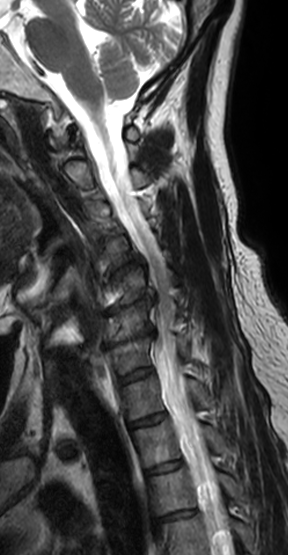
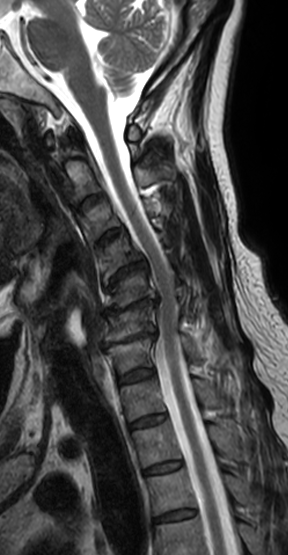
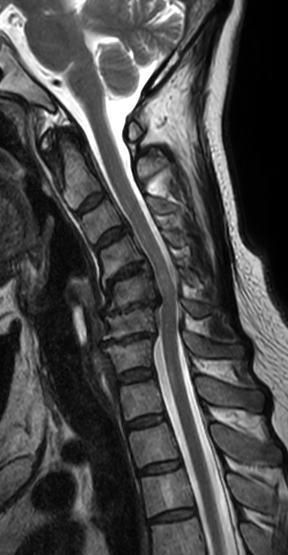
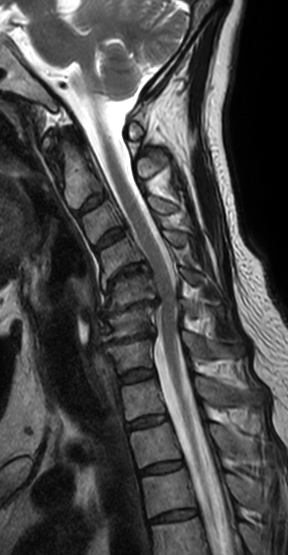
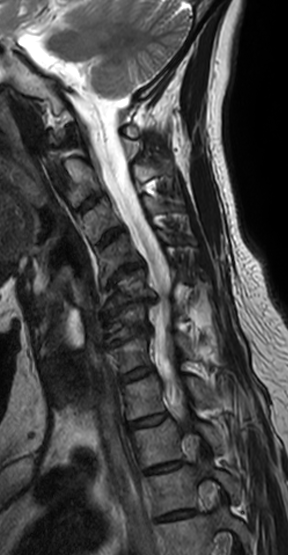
Images 1 to 5: sagittal T2 MRI.
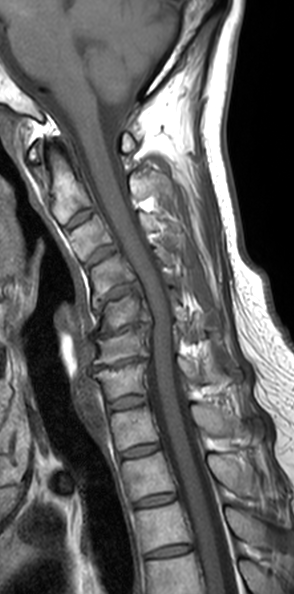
Image 6: sagittal T1-weighted MRI.
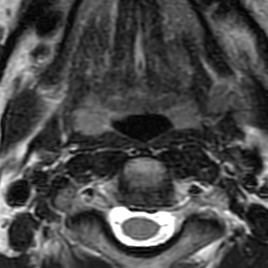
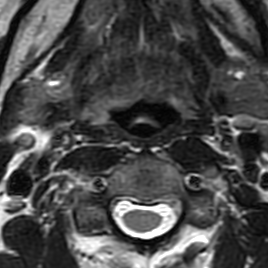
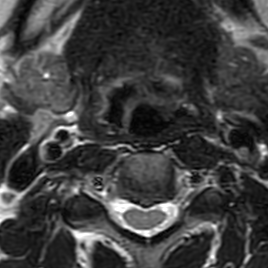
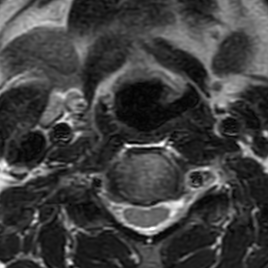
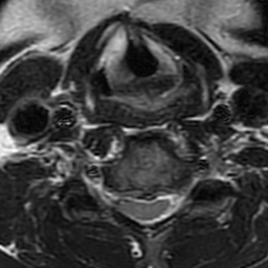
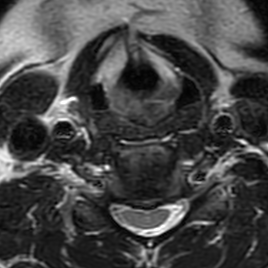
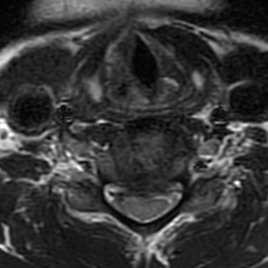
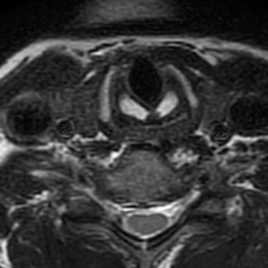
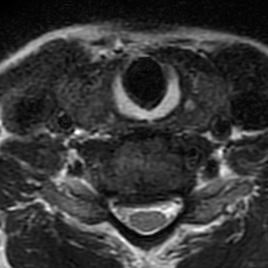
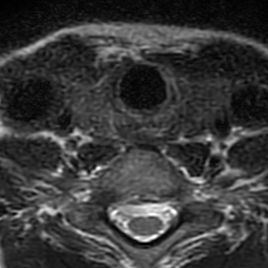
Images 7 to 16: axial T2-weighted MRI.
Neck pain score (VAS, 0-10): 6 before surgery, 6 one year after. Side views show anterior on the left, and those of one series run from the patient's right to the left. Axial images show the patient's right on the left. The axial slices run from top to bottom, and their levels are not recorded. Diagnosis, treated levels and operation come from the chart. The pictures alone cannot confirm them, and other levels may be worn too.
{"study": "cervical spine", "clinical_diagnosis": "cervical spondylosis", "levels": ["C4-5", "C5-6"], "operation": "anterior cervical corpectomy and fusion (ACCF)"}